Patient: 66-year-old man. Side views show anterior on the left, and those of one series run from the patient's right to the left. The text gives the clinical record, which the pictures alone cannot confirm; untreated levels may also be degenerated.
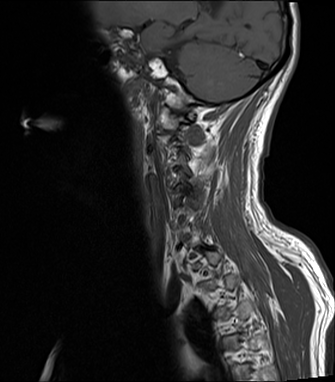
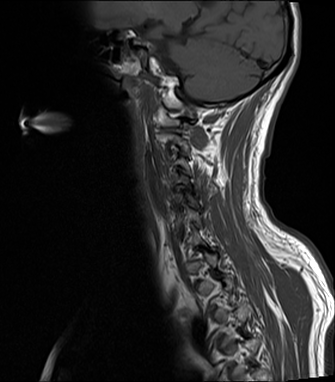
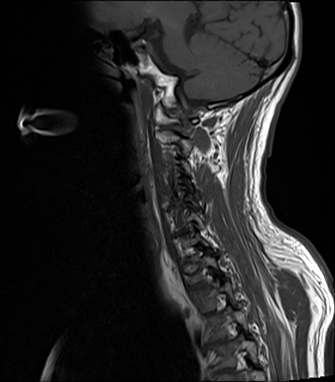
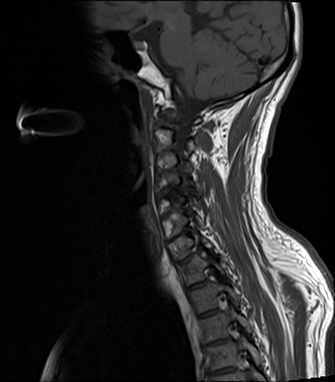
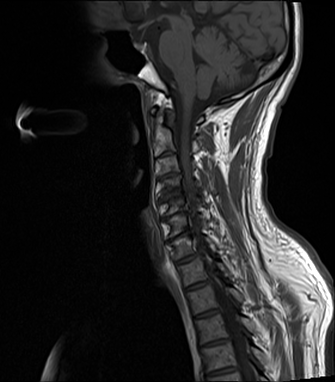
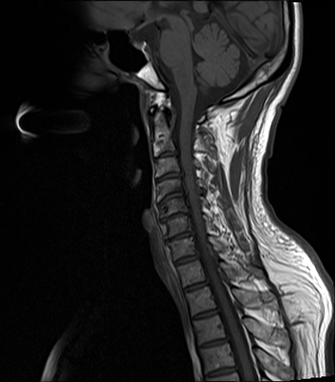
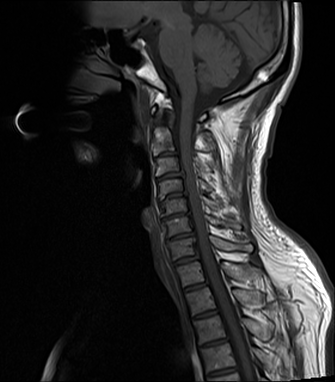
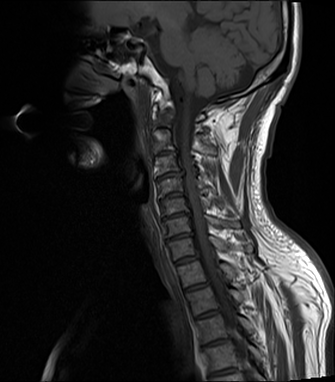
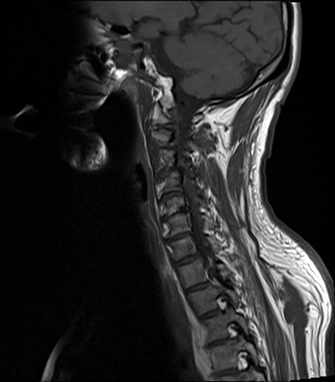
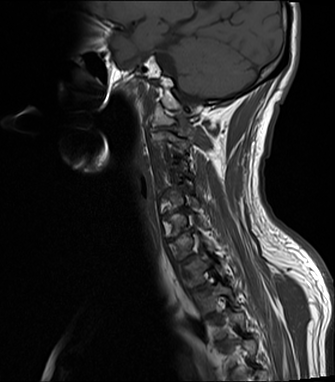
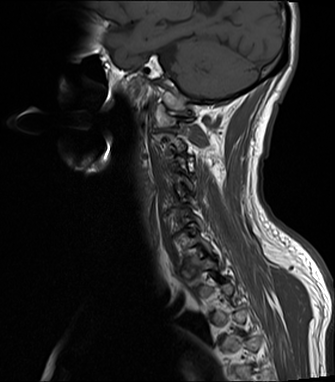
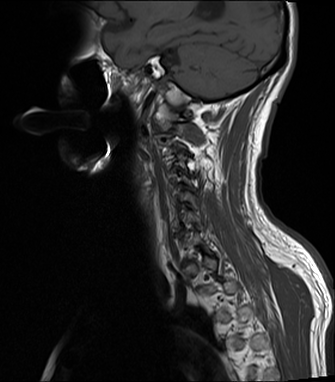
Images 1 to 12: T1-weighted MRI in the sagittal plane.
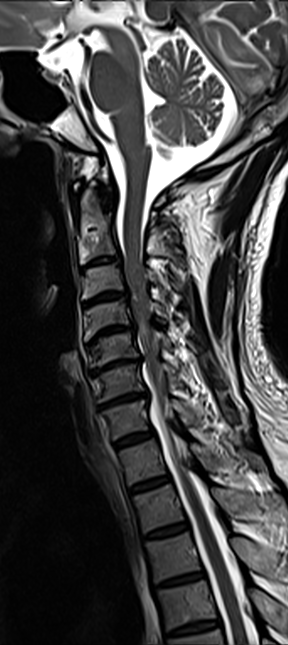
Image 13: sagittal T2 MRI.
Diagnosis: spondylosis of the cervical spine. Two disc levels were treated: C4-5 and C5-6. The patient went on to combined ACDF and ACCF at C4-5 and C5-6.